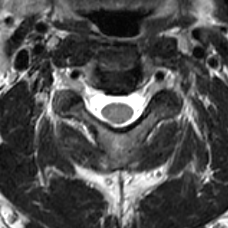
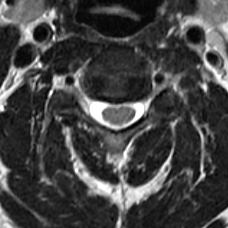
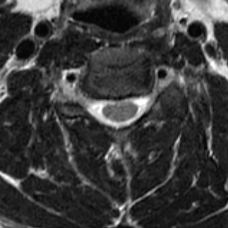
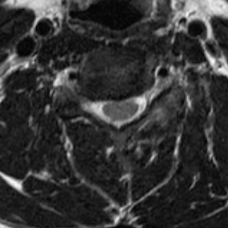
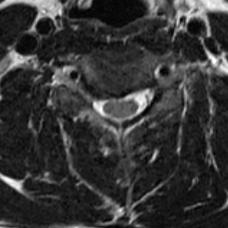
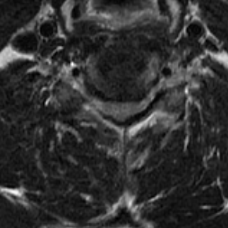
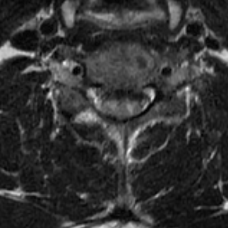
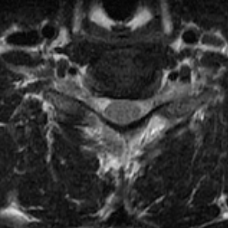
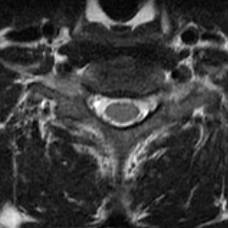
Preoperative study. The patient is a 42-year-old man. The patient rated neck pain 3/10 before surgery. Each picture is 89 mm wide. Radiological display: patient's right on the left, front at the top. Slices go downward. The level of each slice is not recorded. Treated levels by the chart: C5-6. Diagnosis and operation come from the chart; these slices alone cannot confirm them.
Study: Transverse T2 MRI of the cervical spine.
The clinical diagnosis was spondylosis of the cervical spine.